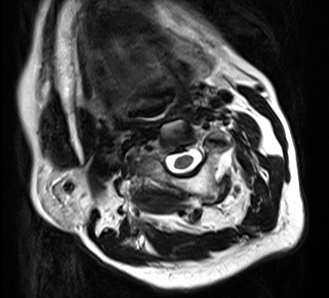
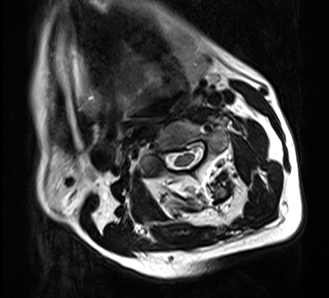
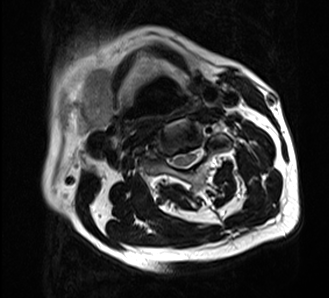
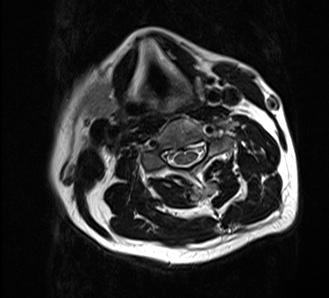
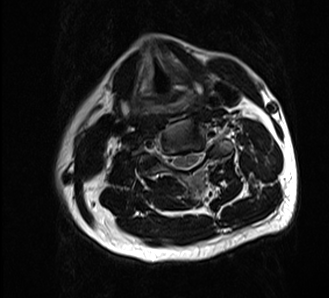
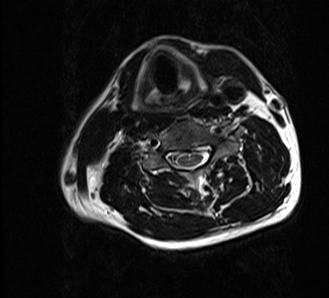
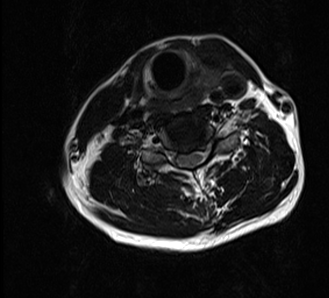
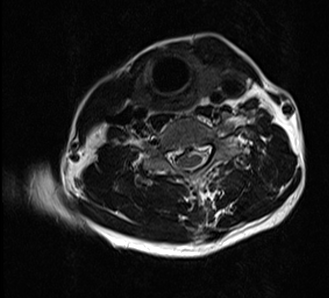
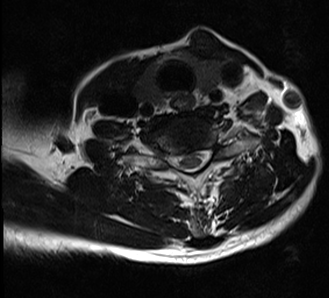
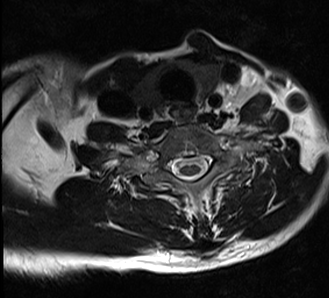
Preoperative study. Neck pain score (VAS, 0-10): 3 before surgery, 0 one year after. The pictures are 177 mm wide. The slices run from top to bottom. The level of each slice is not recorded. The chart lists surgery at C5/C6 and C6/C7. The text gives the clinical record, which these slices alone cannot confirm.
Study: Cervical spine, axial T2-weighted MRI.
Clinical diagnosis: symptomatic cervical spondylosis. Treatment: anterior cervical discectomy and fusion.